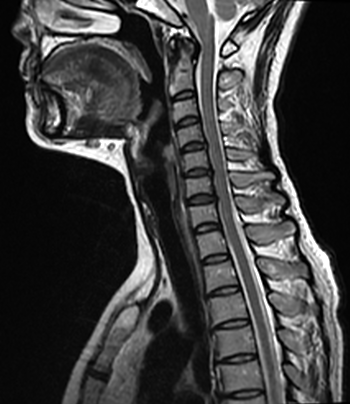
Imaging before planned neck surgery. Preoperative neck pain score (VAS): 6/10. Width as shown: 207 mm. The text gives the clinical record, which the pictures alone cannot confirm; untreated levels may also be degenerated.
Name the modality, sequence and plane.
T2-weighted MRI in the sagittal plane of the cervical spine.
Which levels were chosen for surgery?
C5-6.
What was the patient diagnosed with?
Symptomatic cervical spondylosis.
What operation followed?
Treatment: ACDF, C5-6.